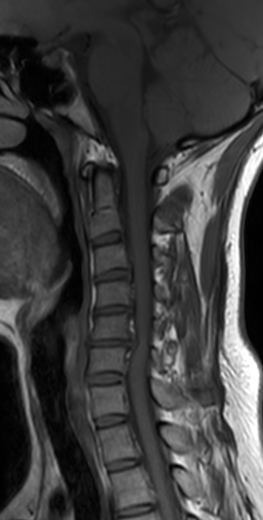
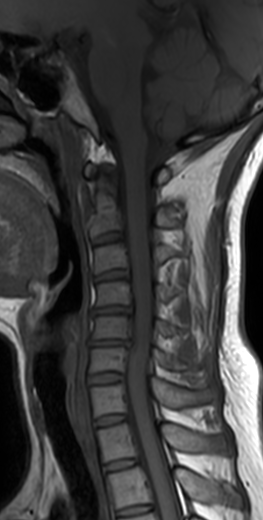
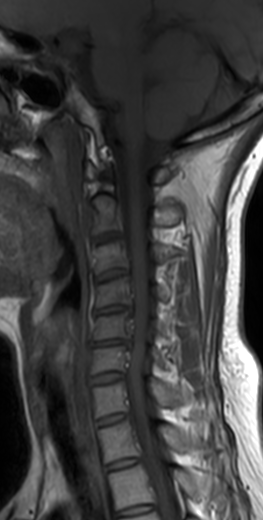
Images 1 to 3: sagittal T1-weighted MRI.
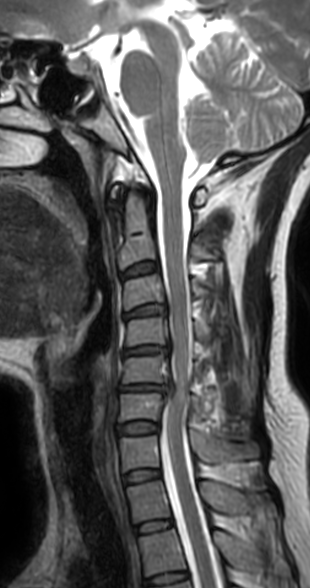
Image 4: sagittal T2 MRI.
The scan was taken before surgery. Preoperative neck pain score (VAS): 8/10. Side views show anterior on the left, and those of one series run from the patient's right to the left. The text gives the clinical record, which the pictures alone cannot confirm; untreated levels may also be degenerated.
The patient has cervical spondylosis with both myelopathy and radiculopathy. The levels chosen for surgery are C4/C5 and C5/C6. Treatment: anterior cervical discectomy and fusion (ACDF), C4/C5 and C5/C6.